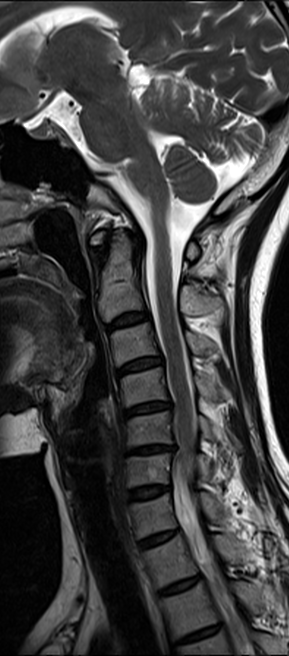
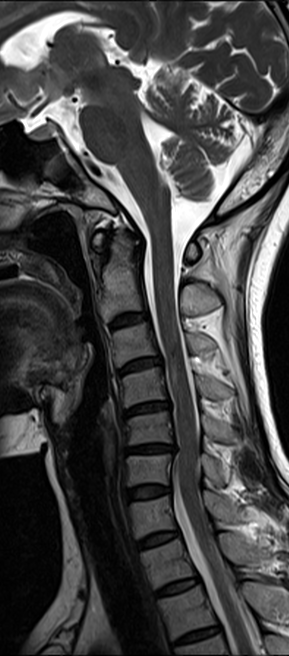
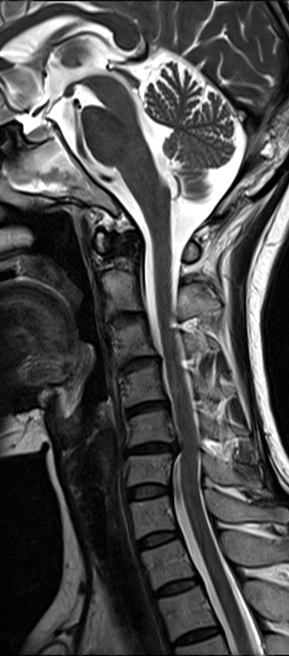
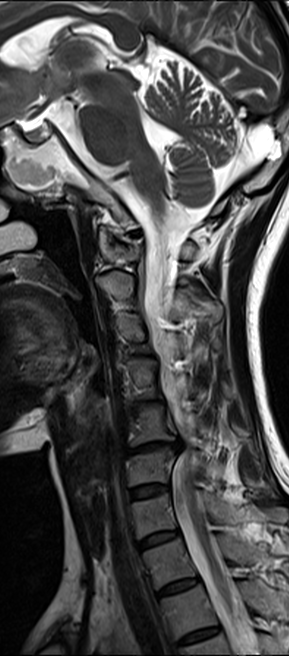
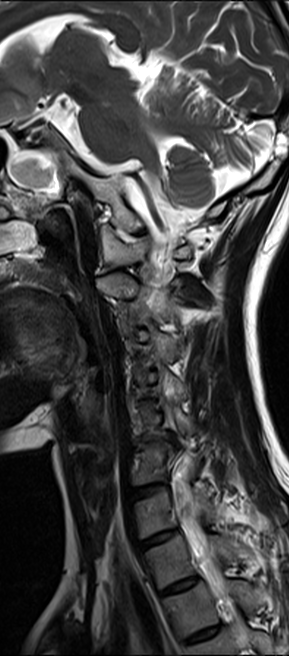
Images 1 to 5: sagittal T2 MRI.
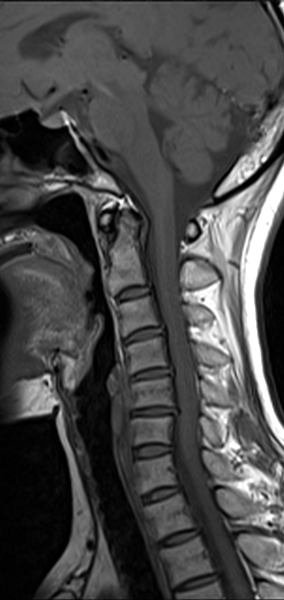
Image 6: T1-weighted MRI in the sagittal plane.
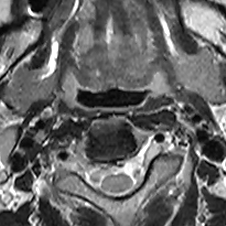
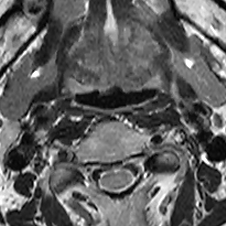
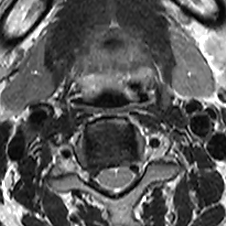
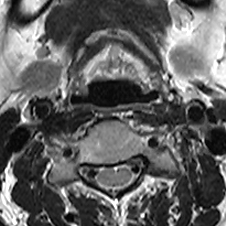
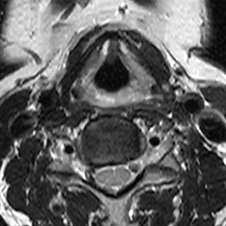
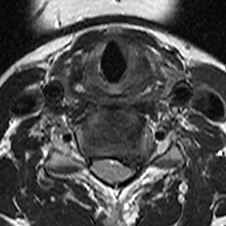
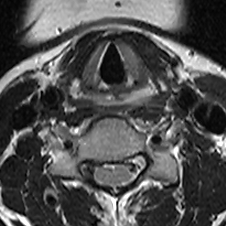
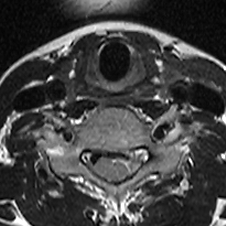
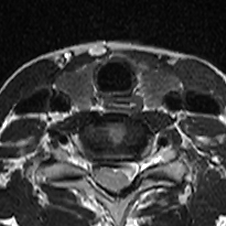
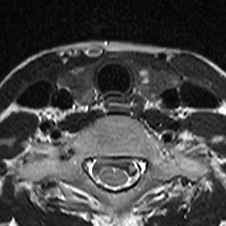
Images 7 to 16: axial T2-weighted MRI.
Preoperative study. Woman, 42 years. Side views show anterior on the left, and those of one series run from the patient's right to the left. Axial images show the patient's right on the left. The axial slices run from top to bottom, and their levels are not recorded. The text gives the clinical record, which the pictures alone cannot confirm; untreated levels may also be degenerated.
The patient has cervical spondylosis. The treated level is C5-6.